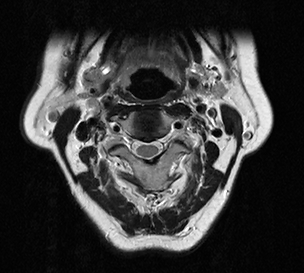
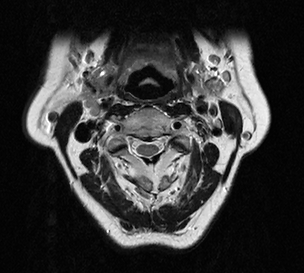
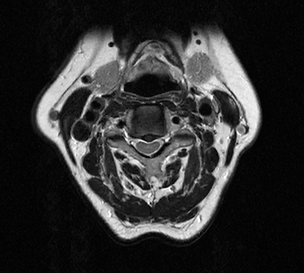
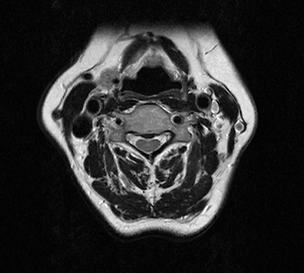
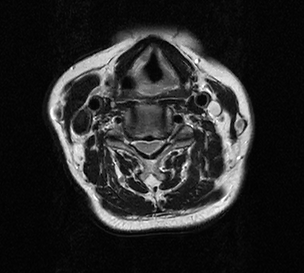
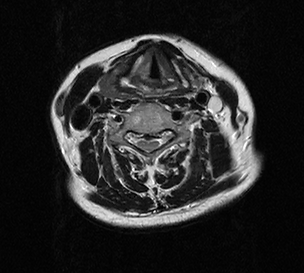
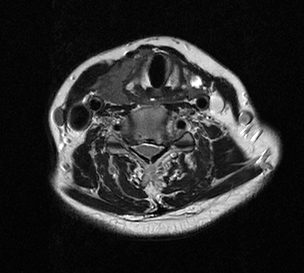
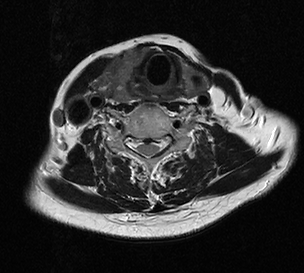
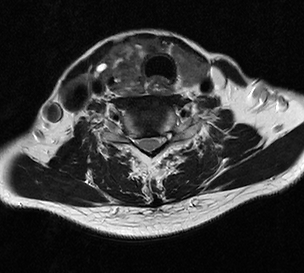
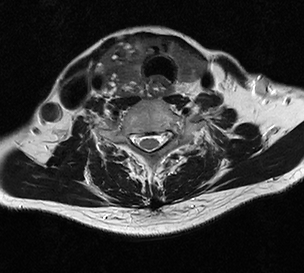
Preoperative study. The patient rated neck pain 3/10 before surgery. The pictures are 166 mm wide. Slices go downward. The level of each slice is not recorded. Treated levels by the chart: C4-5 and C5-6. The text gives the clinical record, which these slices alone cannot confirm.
Cervical spine, axial T2-weighted MRI. The patient has cervical spondylosis.